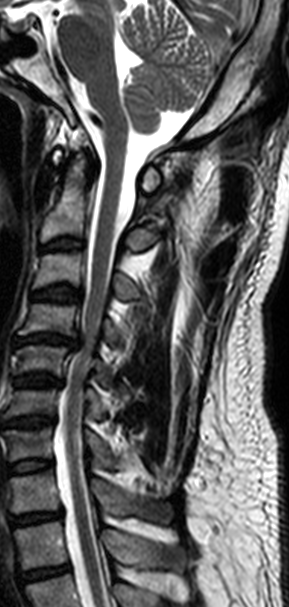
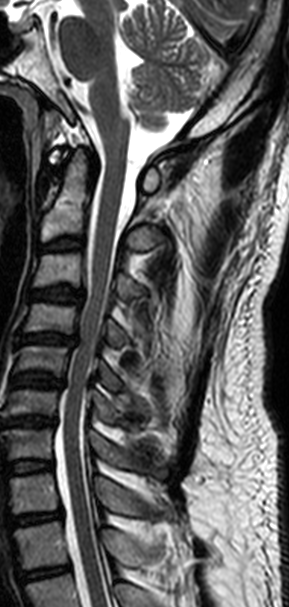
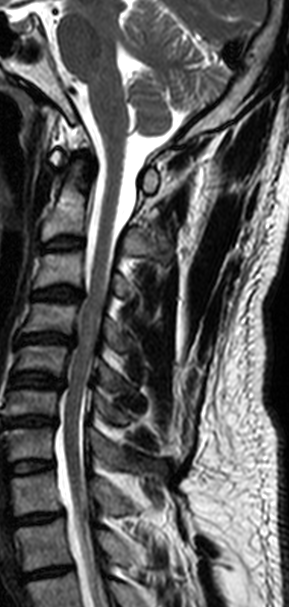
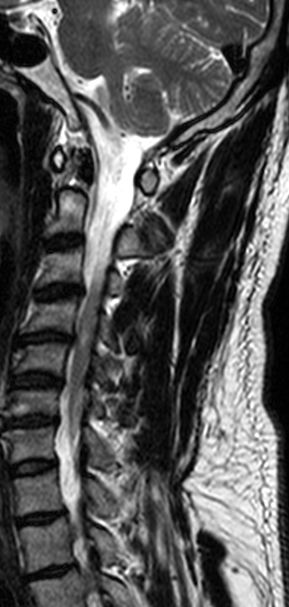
Images 1 to 4: T2-weighted MRI in the sagittal plane.
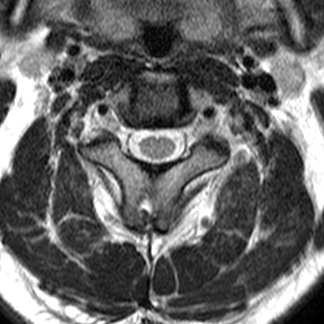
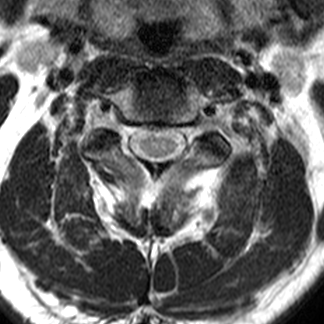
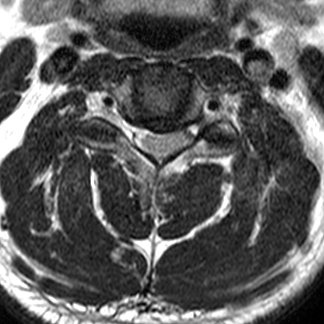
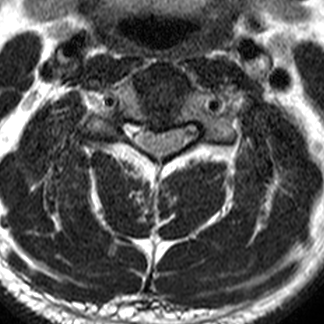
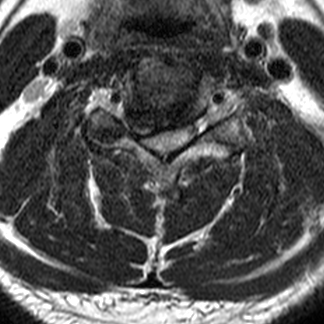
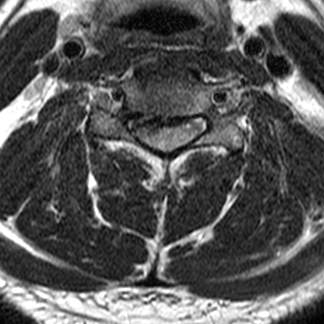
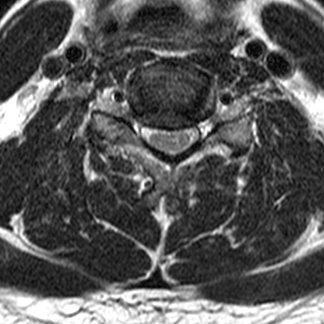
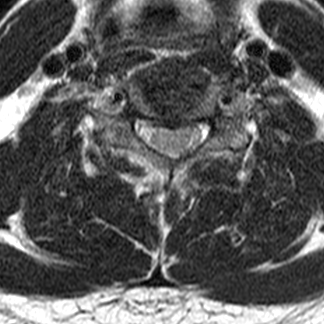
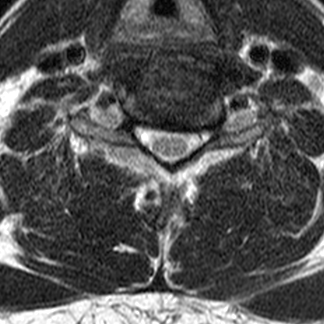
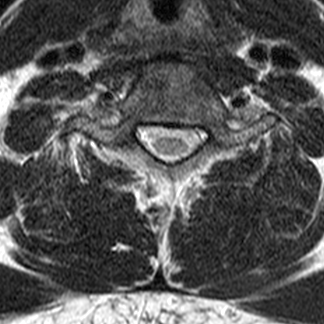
Images 5 to 14: axial T2-weighted MRI.
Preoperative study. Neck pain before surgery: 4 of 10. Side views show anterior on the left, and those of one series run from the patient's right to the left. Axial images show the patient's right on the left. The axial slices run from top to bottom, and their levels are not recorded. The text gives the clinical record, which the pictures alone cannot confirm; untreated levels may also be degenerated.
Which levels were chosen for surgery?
C3-C4, C4-C5 and C5-C6.
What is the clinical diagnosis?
Symptomatic cervical spondylosis.
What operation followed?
Treatment: hybrid anterior surgery combining discectomy and corpectomy with fusion, C3-C4, C4-C5 and C5-C6.